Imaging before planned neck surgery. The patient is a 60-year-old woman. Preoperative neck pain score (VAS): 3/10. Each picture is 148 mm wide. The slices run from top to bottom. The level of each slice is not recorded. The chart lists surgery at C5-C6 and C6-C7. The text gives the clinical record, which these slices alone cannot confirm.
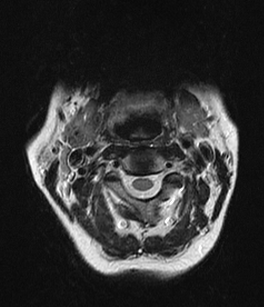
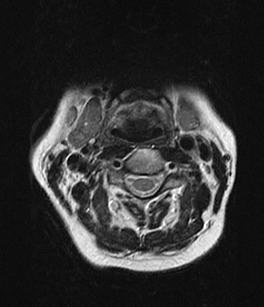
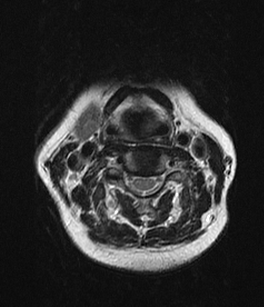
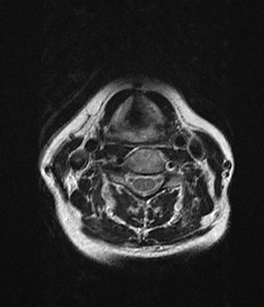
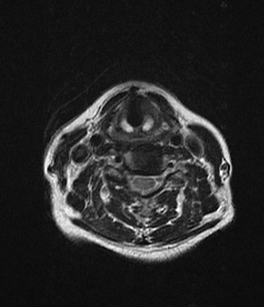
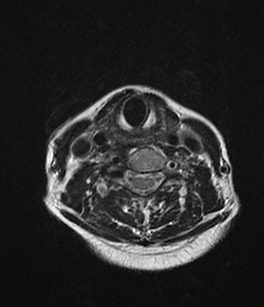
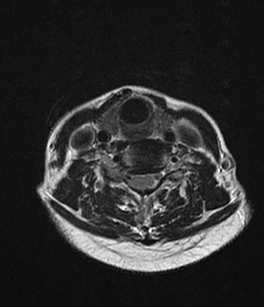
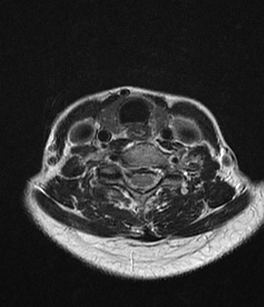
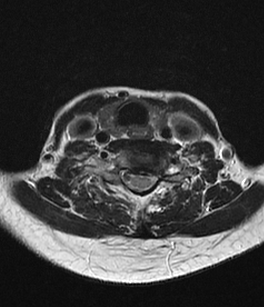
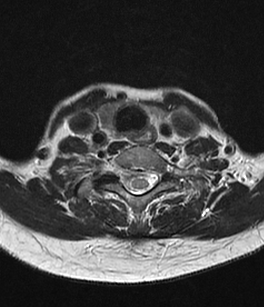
This is a transverse T2 MRI of the neck. The clinical diagnosis was cervical spondylosis.